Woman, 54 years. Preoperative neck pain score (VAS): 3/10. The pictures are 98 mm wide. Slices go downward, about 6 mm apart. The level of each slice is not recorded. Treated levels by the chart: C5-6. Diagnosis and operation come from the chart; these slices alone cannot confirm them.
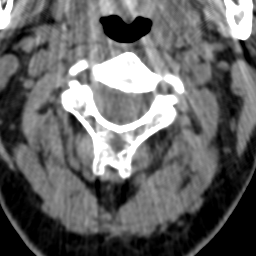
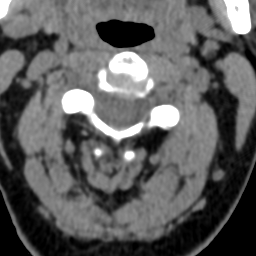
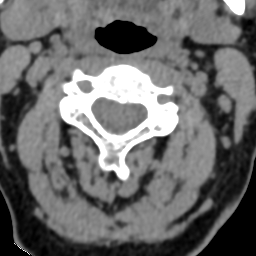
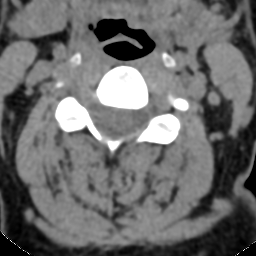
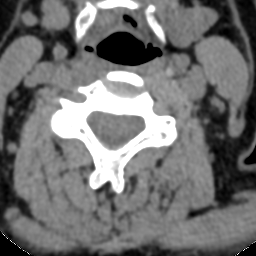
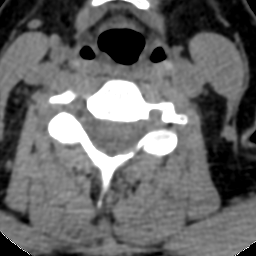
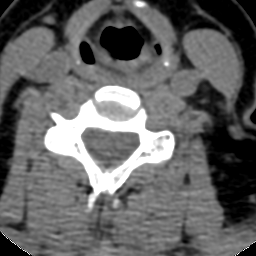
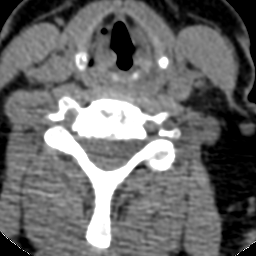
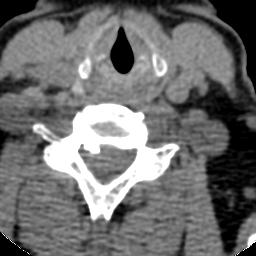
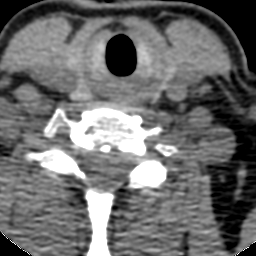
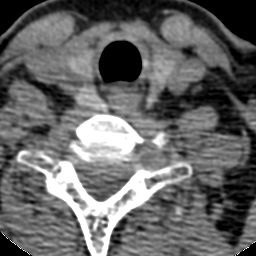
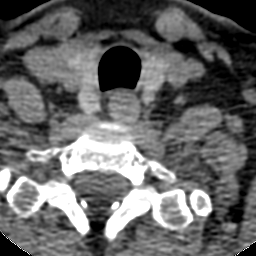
{"study": "axial CT in a soft-tissue window", "clinical_diagnosis": "cervical spondylosis", "operation": "anterior cervical discectomy and fusion (ACDF)"}